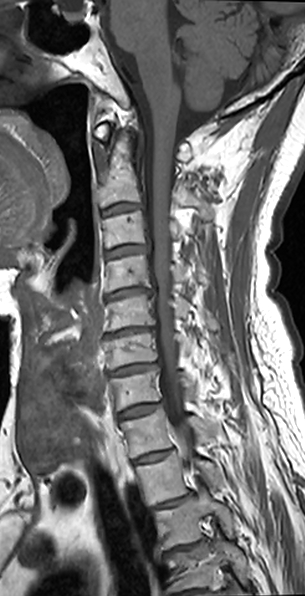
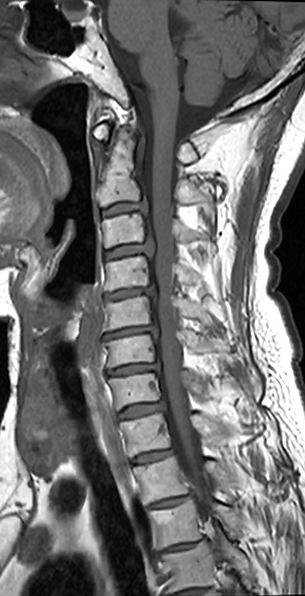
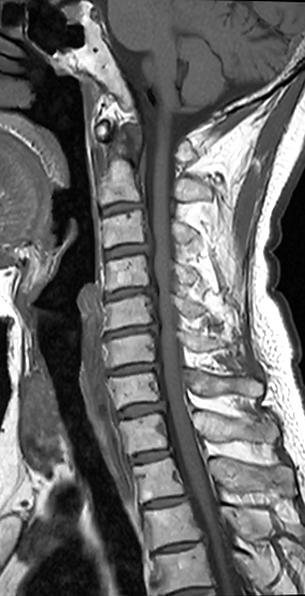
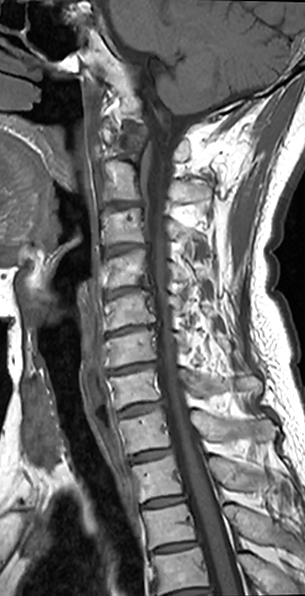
Images 1 to 4: sagittal T1 MRI.
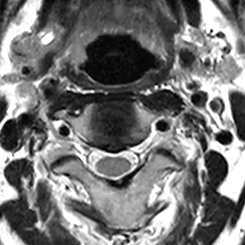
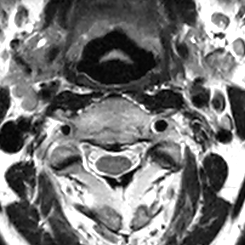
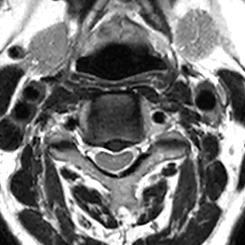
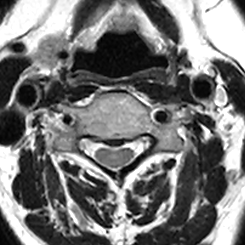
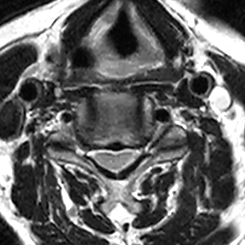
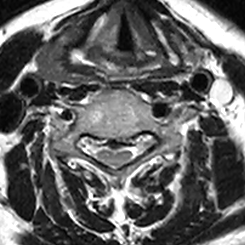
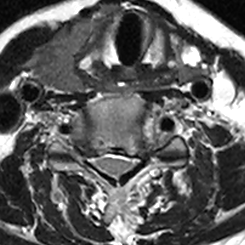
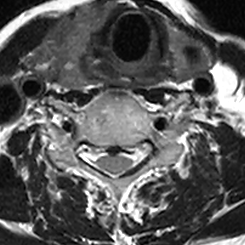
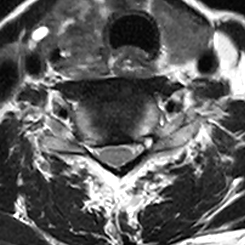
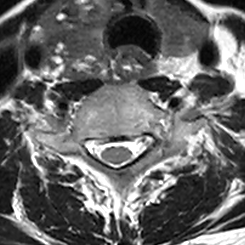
Images 5 to 14: T2-weighted MRI in the axial plane.
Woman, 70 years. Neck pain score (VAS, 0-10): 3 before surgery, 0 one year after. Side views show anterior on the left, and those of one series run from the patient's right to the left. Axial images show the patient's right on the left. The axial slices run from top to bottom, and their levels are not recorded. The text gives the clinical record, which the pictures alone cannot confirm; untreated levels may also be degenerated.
Clinical diagnosis: spondylosis of the cervical spine. Two disc levels were treated: C4-C5 and C5-C6. Treatment: ACDF, C4-C5 and C5-C6.